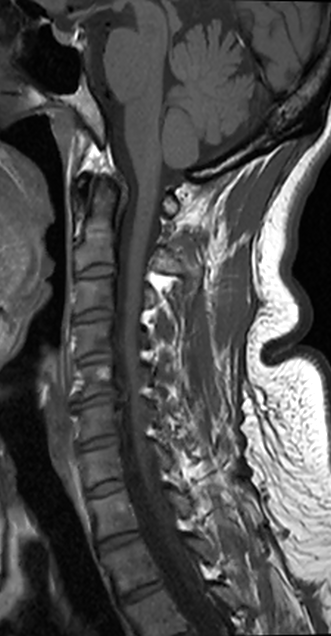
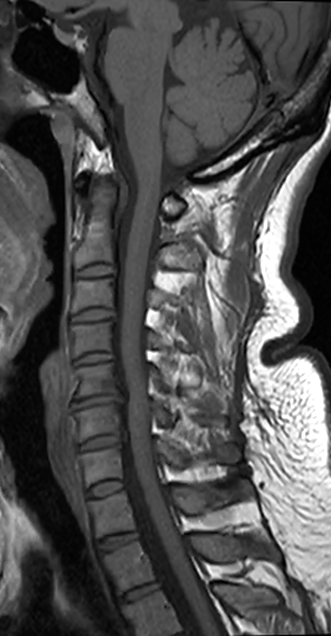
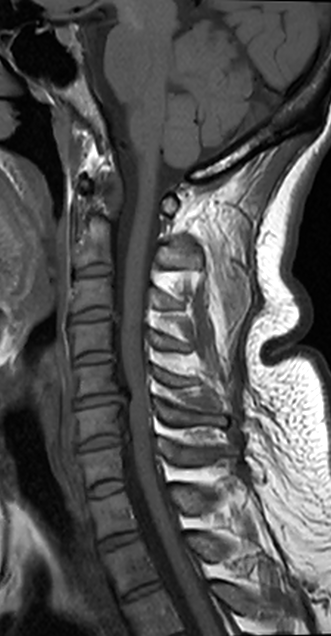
Images 1 to 3: T1-weighted MRI in the sagittal plane.
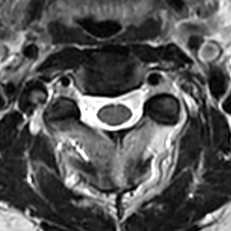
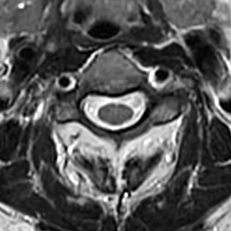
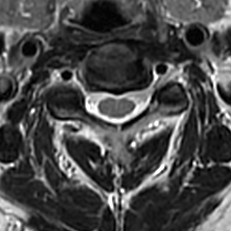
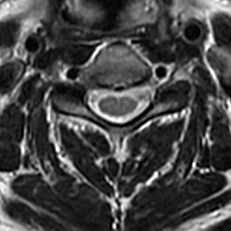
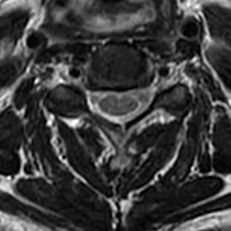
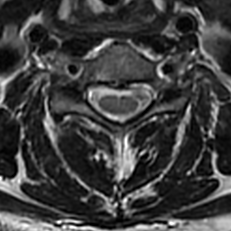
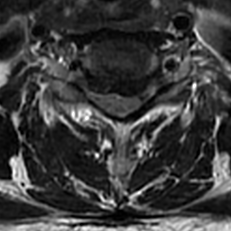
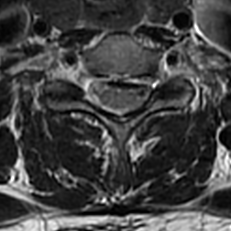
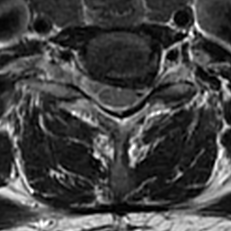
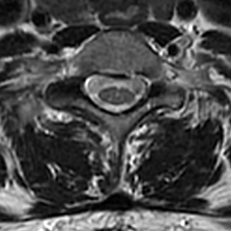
Images 4 to 13: transverse T2 MRI.
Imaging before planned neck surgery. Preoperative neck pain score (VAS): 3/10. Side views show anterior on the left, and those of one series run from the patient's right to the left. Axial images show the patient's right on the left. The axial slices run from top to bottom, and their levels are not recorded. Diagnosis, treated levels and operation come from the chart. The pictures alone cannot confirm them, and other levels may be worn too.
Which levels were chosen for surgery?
C5-6 and C6-7.
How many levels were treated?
Two levels.
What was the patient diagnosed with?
Cervical spondylosis.
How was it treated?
The patient went on to anterior cervical discectomy and fusion (ACDF) at C5-6 and C6-7.